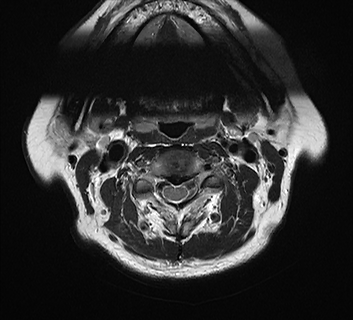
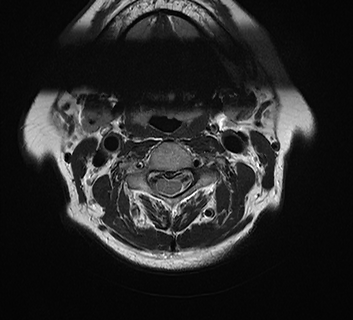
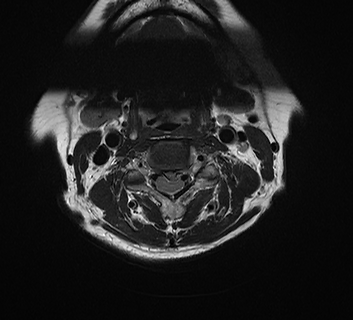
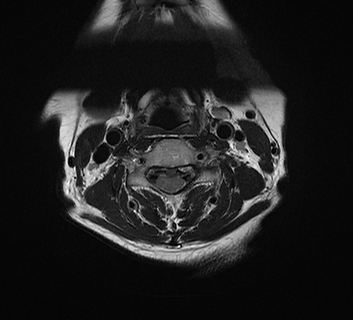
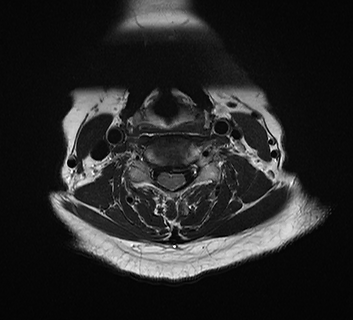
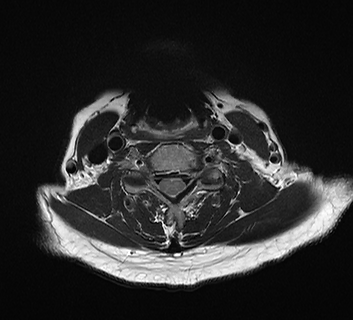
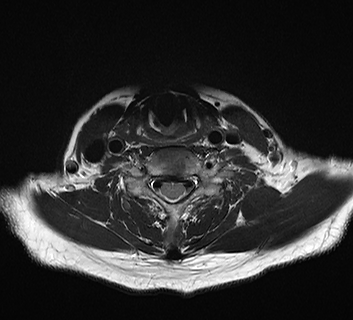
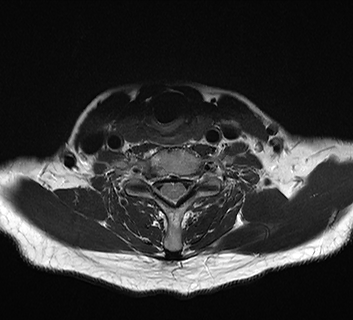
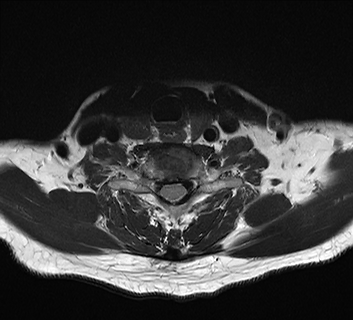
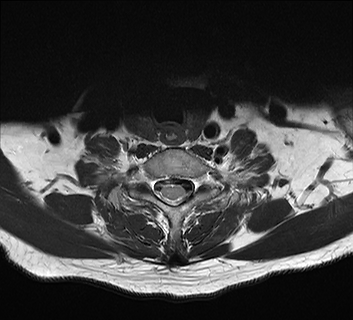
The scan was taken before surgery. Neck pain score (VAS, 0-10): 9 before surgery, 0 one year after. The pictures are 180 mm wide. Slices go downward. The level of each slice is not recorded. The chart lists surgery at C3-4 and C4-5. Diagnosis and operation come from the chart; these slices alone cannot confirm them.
Study: Transverse T2 MRI of the cervical spine.
Diagnosis: cervical spondylosis. Surgery was anterior cervical discectomy and fusion.